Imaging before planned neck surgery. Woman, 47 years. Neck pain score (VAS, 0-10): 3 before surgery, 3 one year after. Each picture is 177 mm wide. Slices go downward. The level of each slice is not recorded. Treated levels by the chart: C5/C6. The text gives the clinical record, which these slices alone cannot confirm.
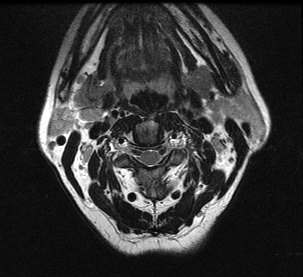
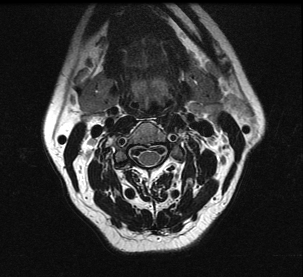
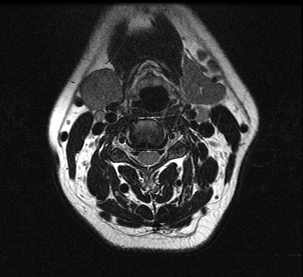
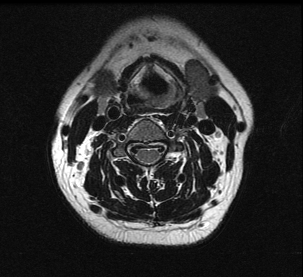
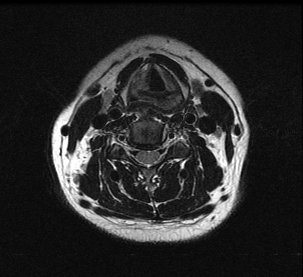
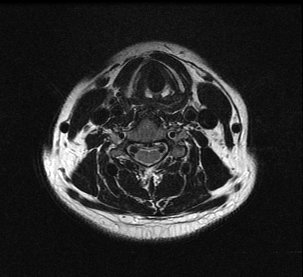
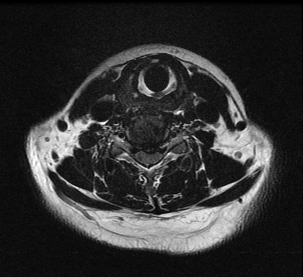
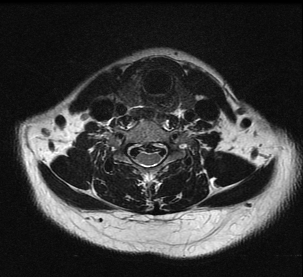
- Axial T2-weighted MRI of the cervical spine.
- The patient has symptomatic cervical spondylosis.
- The patient went on to anterior cervical discectomy and fusion (ACDF).